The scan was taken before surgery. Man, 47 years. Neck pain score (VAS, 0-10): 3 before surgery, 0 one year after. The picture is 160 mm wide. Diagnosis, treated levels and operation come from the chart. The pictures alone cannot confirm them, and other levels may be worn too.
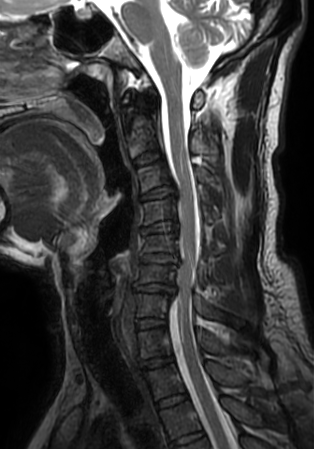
Cervical spine, sagittal T2 MRI. Clinical diagnosis: spondylosis of the cervical spine. The levels chosen for surgery are C5-6 and C6-7. Surgery was ACDF at C5-6 and C6-7.